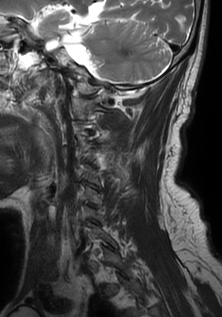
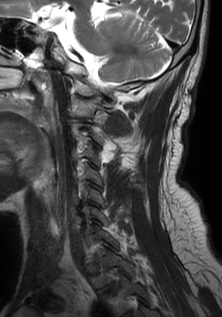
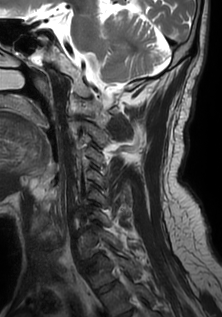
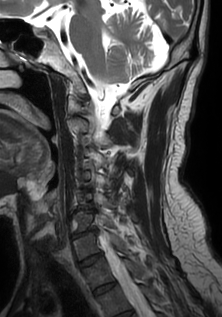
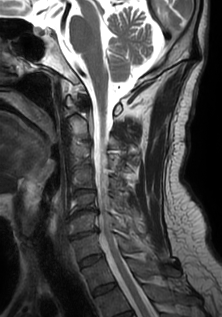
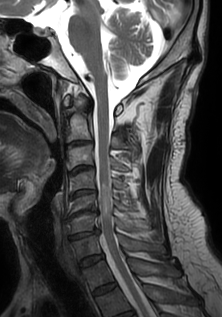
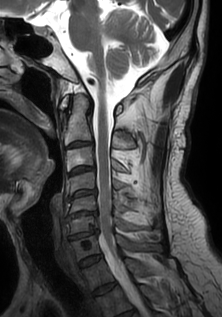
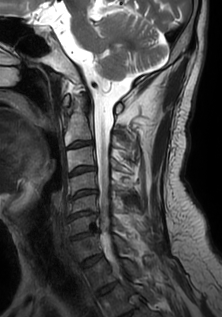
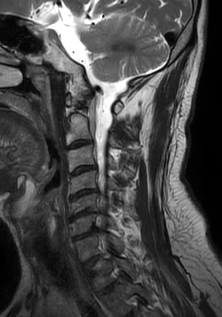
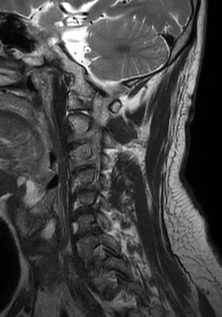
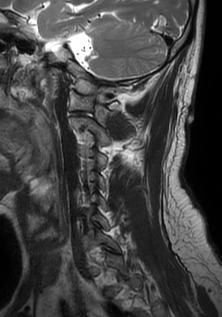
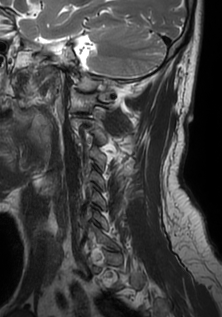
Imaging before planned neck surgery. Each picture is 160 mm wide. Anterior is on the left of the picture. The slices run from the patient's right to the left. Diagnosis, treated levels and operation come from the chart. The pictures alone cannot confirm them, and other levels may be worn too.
{"study": "T2-weighted MRI in the sagittal plane", "clinical_diagnosis": "symptomatic cervical spondylosis", "levels": ["C4-5", "C5-6", "C6-7"], "operation": "anterior cervical discectomy and fusion"}